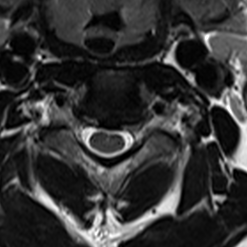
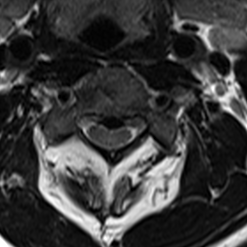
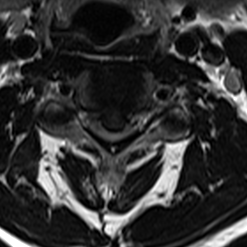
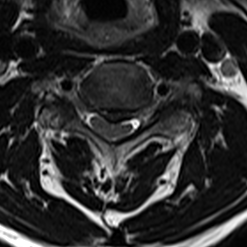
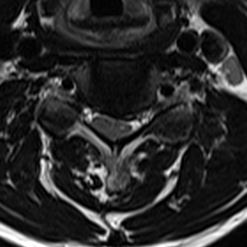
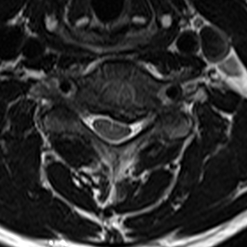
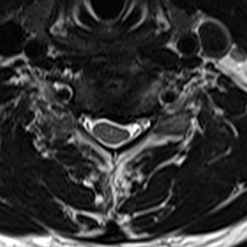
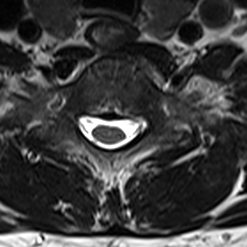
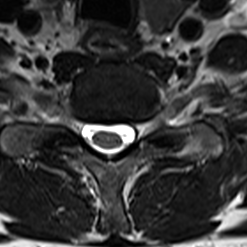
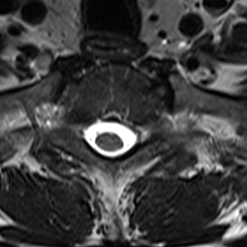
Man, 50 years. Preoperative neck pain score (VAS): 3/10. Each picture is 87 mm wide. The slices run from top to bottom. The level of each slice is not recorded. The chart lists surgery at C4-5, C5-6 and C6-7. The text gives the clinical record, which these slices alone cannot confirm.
This is a T2-weighted MRI in the axial plane of the neck. The patient has cervical spondylosis. The patient went on to hybrid anterior surgery combining discectomy and corpectomy with fusion.